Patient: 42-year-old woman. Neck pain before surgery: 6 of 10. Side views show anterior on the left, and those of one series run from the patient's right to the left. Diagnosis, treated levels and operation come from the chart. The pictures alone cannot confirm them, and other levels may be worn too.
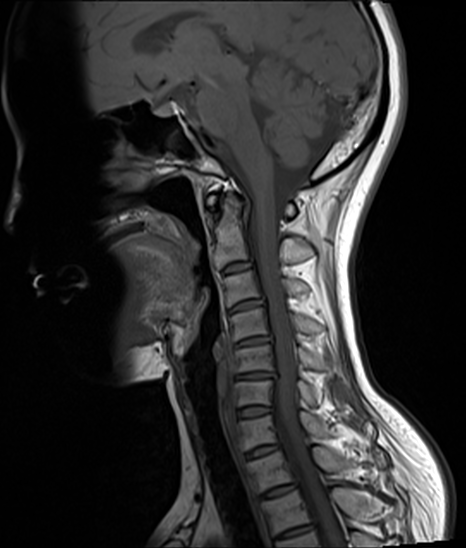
Image 1: sagittal T1 MRI.
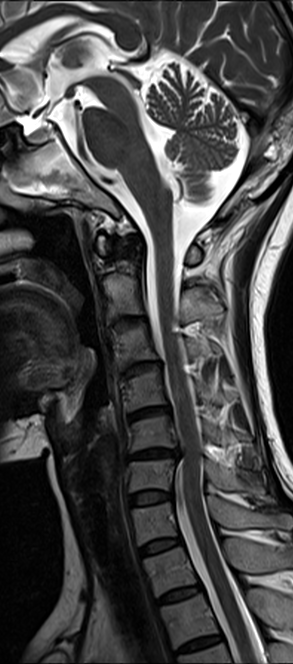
Image 2: sagittal T2-weighted MRI.
Diagnosis: symptomatic cervical spondylosis. The level chosen for surgery is C5-C6.